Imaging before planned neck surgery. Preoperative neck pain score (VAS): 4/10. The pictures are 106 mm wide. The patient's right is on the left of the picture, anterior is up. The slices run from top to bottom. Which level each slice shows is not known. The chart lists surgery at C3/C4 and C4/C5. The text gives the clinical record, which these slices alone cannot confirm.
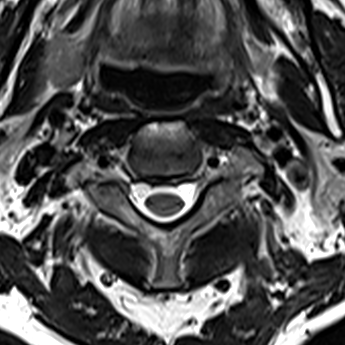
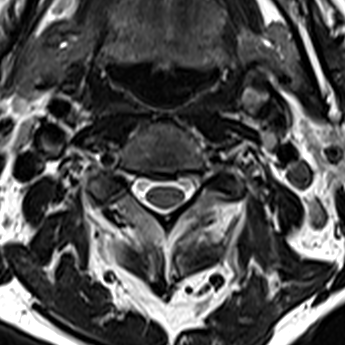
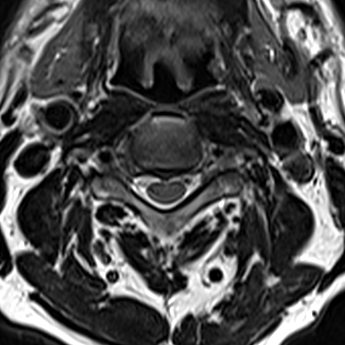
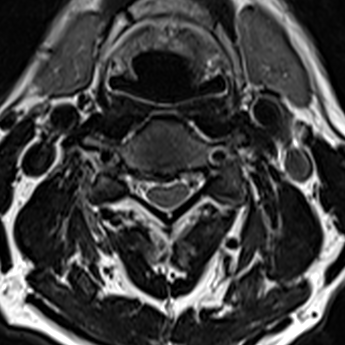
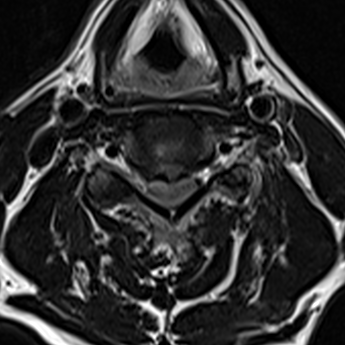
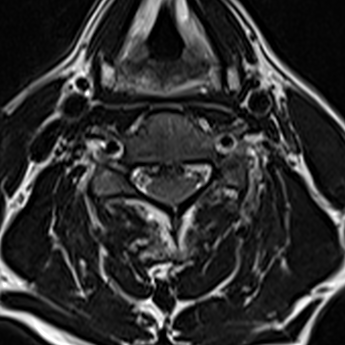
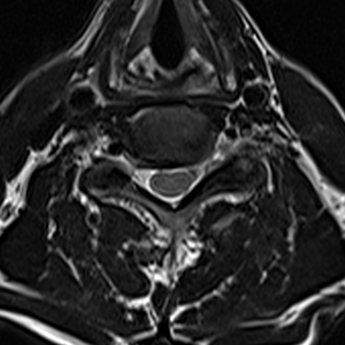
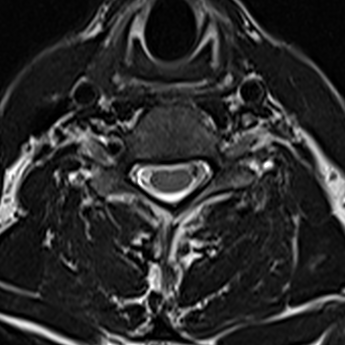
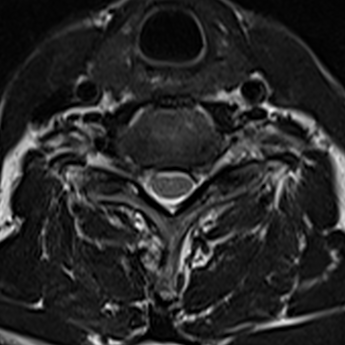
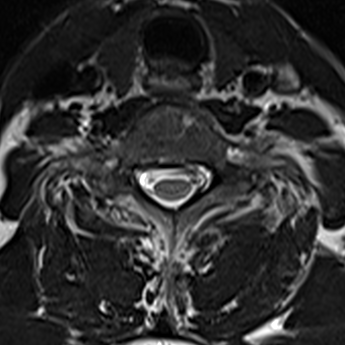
Study: Axial T2-weighted MRI of the cervical spine.
Clinical diagnosis: spondylosis of the cervical spine.